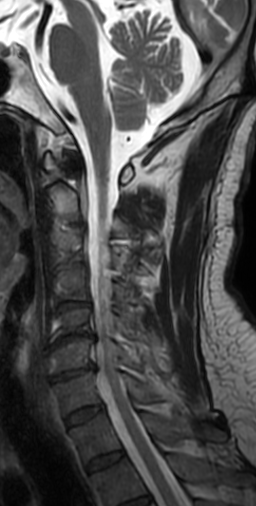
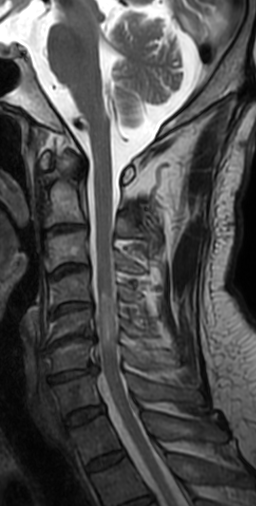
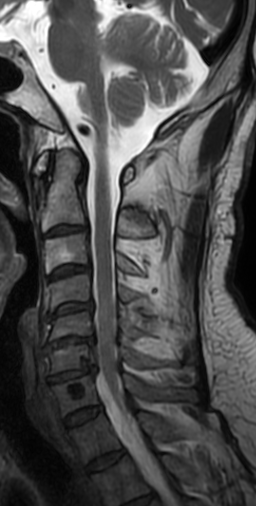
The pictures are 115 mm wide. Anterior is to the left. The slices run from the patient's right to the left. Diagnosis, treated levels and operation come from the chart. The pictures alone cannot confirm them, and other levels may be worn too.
{"study": "sagittal T2 MRI", "clinical_diagnosis": "spondylosis of the cervical spine", "levels": ["C4-5", "C5-6", "C6-7"], "operation": "ACDF"}